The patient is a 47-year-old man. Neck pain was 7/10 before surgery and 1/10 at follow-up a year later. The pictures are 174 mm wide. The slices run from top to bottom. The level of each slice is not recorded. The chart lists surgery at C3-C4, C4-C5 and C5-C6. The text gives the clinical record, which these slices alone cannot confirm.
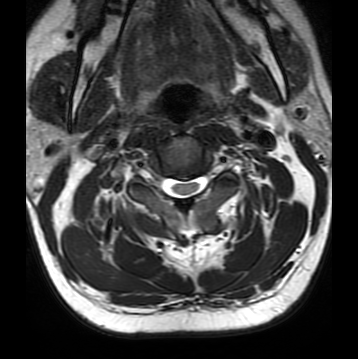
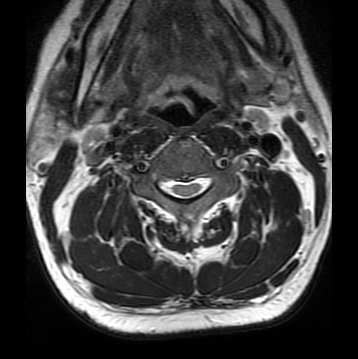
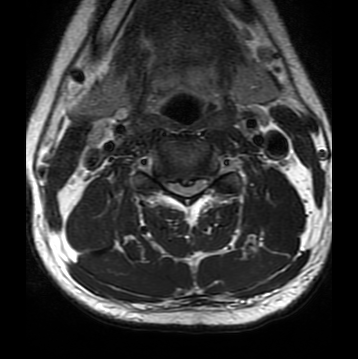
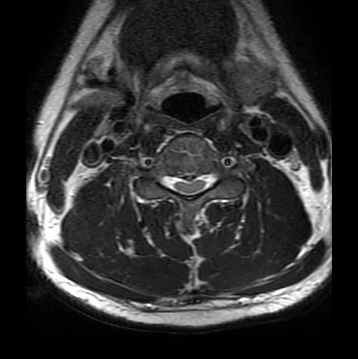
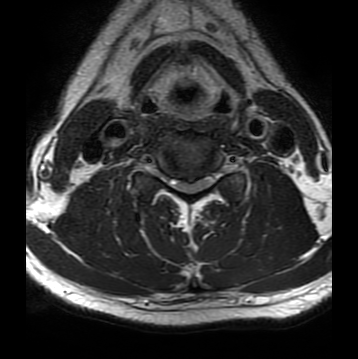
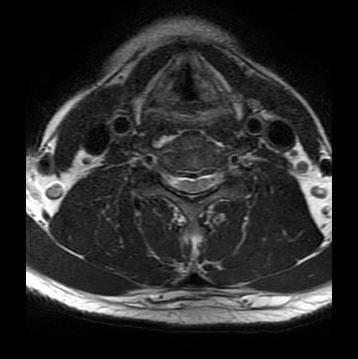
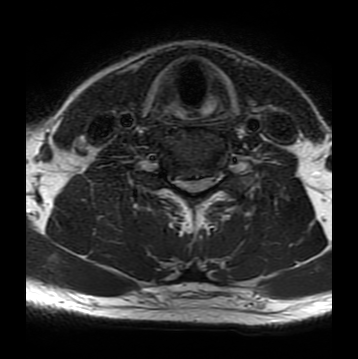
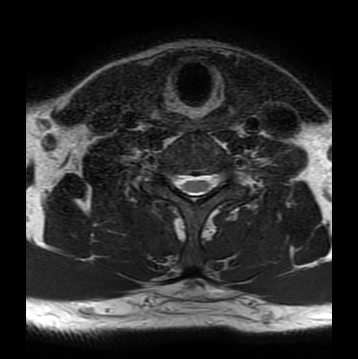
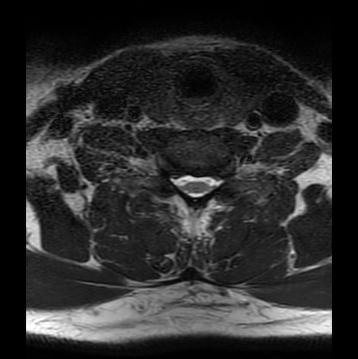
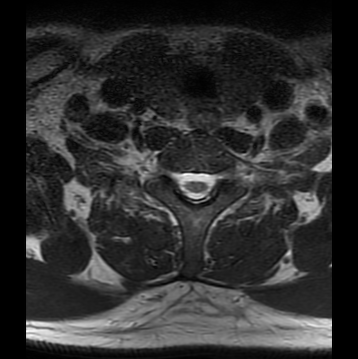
- This is a T2-weighted MRI in the axial plane of the neck.
- The patient has cervical spondylosis.
- The patient went on to ACDF.